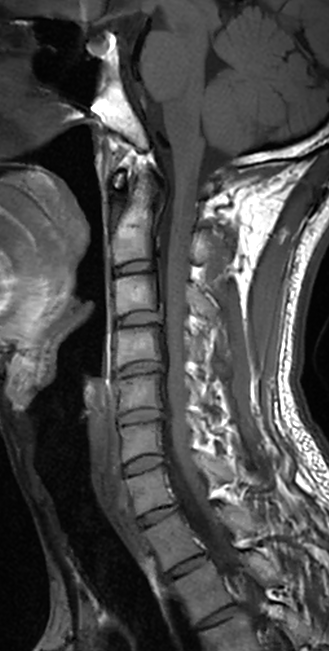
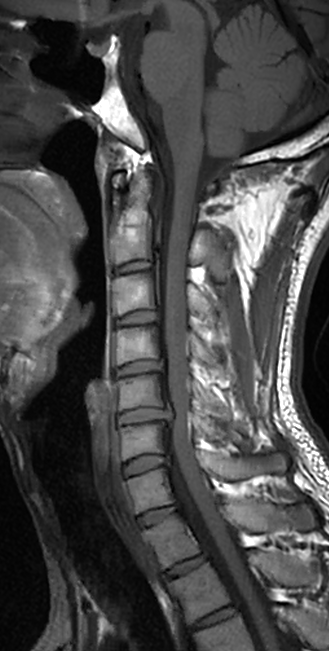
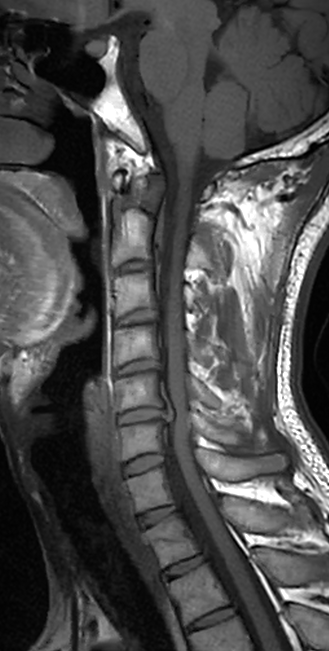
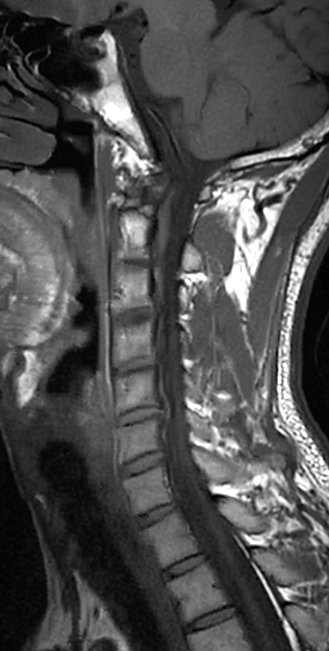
Images 1 to 4: sagittal T1 MRI.
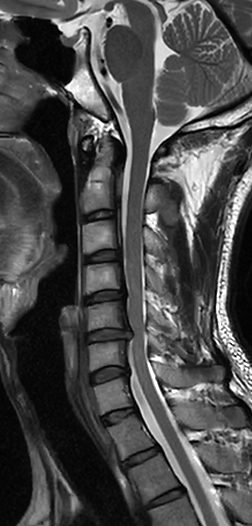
Image 5: sagittal T2 MRI.
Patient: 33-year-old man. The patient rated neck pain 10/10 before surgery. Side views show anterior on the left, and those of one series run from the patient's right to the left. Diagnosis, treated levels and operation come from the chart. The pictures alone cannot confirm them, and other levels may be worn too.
Diagnosis: spondylosis of the cervical spine. The level chosen for surgery is C5-6. Surgery was anterior cervical discectomy and fusion (ACDF) at C5-6.